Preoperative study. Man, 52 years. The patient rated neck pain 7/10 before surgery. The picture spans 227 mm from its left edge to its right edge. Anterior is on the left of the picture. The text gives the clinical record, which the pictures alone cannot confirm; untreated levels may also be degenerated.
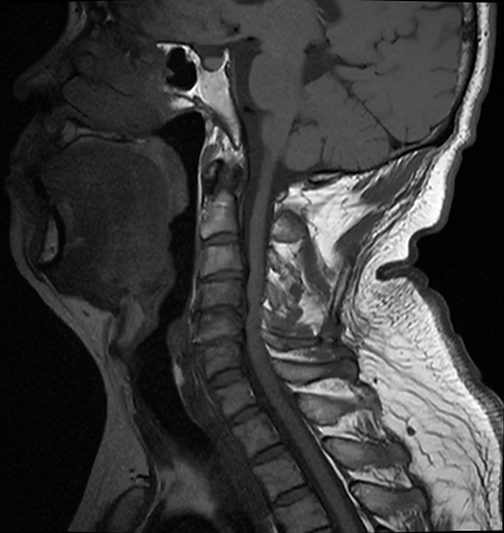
Sagittal T1 MRI of the cervical spine. The clinical diagnosis was cervical spondylosis. The treated levels are C4-5 and C5-6.